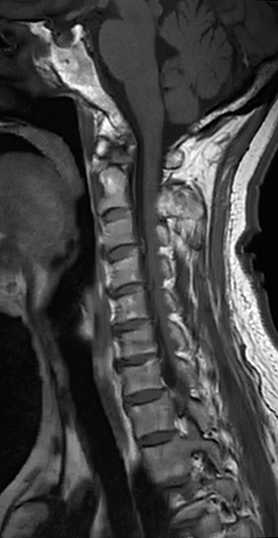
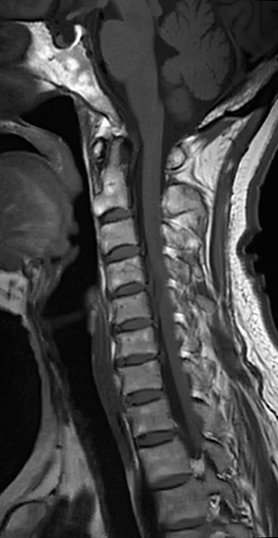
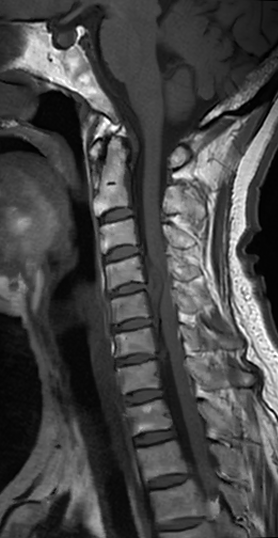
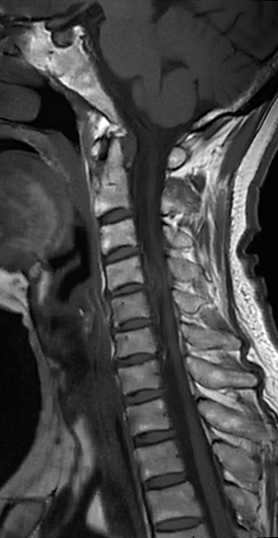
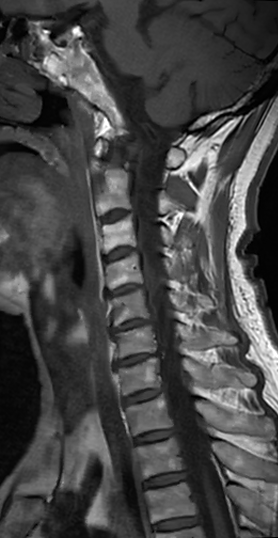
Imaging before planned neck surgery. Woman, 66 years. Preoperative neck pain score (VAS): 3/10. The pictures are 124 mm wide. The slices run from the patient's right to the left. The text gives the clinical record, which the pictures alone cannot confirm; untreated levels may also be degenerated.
Study: This is a T1-weighted MRI in the sagittal plane of the neck.
Clinical diagnosis: symptomatic cervical spondylosis. The level chosen for surgery is C4-5. Surgery was anterior cervical discectomy and fusion (ACDF) at C4-5.